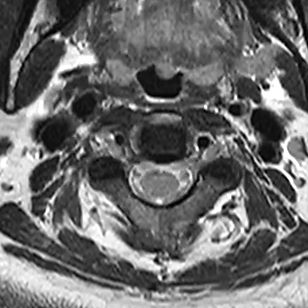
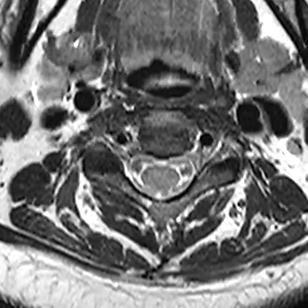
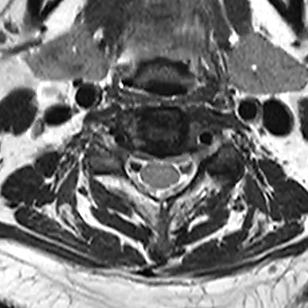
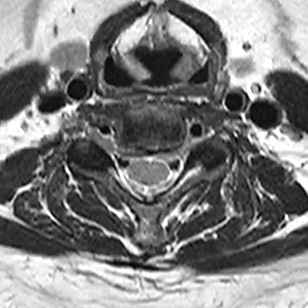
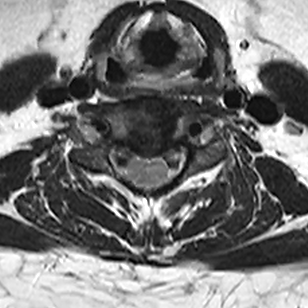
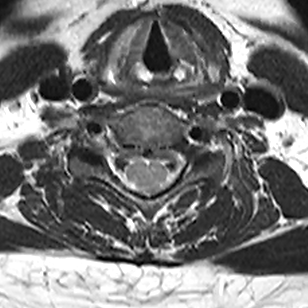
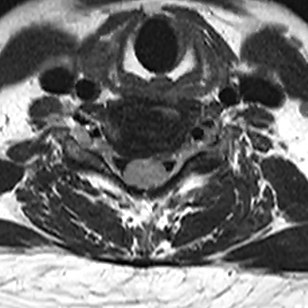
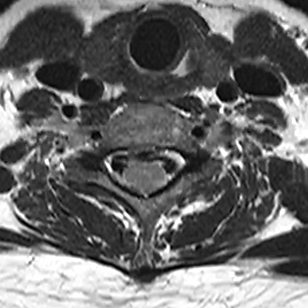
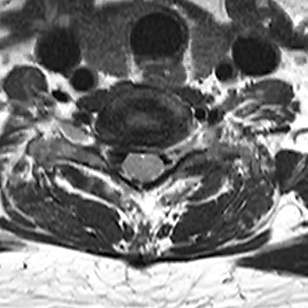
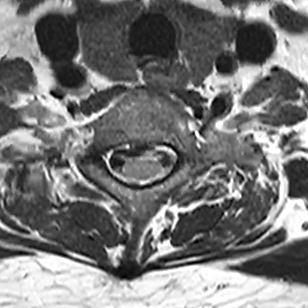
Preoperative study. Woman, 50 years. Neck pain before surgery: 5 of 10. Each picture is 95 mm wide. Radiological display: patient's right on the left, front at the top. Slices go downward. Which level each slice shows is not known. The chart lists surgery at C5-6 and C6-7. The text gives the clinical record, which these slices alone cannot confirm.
- T2-weighted MRI in the axial plane of the cervical spine.
- Clinical diagnosis: spondylosis of the cervical spine.